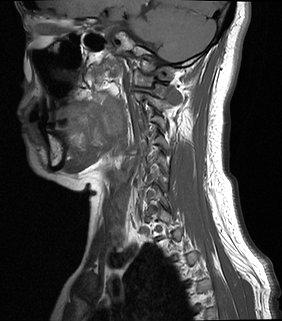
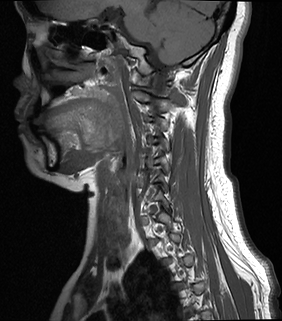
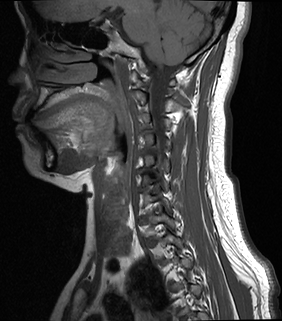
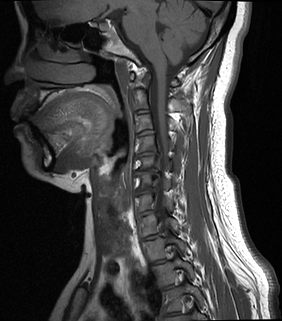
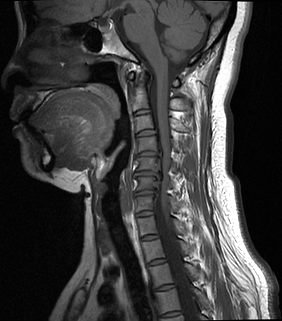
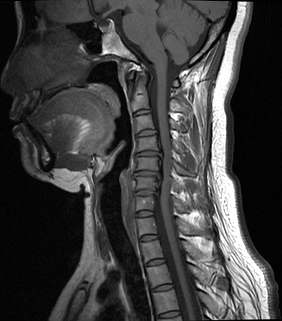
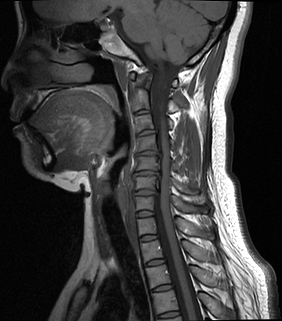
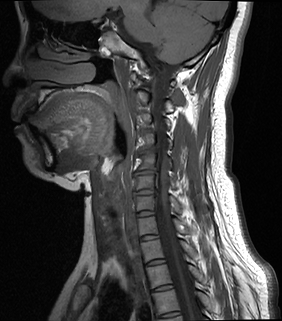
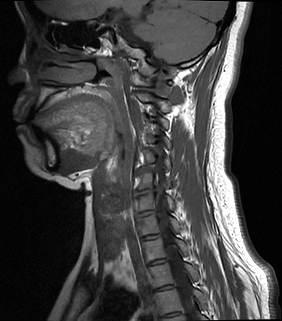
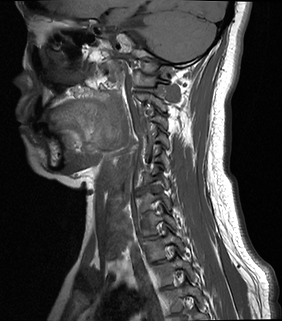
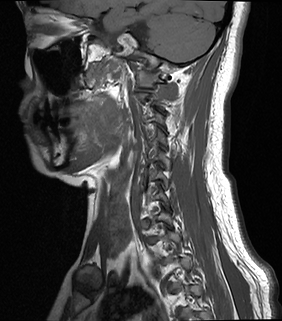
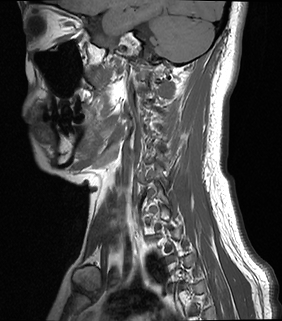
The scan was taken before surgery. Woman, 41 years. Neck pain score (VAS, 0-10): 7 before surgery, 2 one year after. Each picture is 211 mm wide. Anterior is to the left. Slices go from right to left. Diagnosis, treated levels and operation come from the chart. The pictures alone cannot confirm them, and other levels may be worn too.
- Cervical spine, sagittal T1 MRI.
- The clinical diagnosis was symptomatic cervical spondylosis.
- The treated levels are C4-5, C5-6 and C6-7.